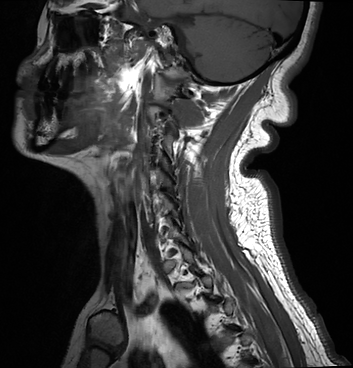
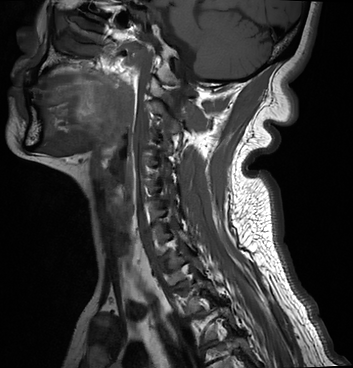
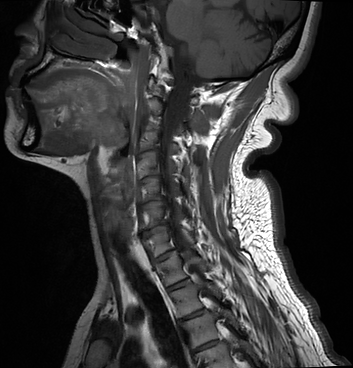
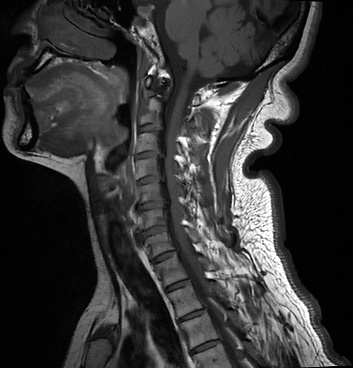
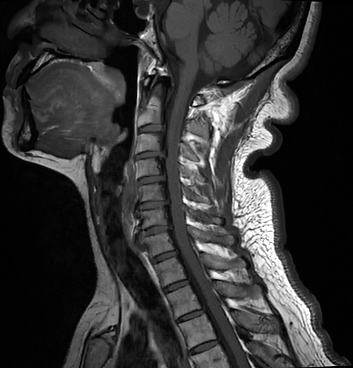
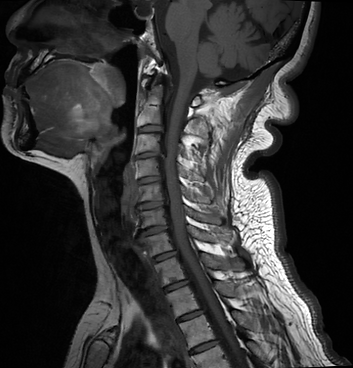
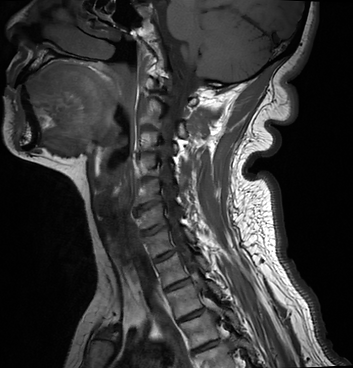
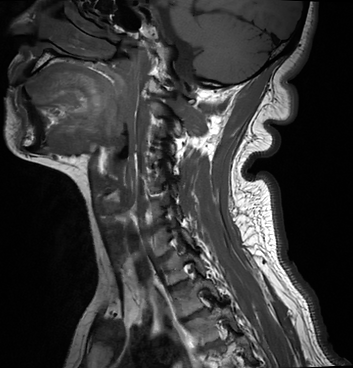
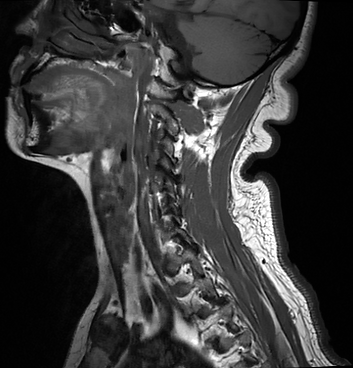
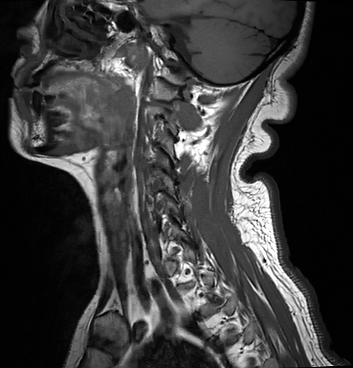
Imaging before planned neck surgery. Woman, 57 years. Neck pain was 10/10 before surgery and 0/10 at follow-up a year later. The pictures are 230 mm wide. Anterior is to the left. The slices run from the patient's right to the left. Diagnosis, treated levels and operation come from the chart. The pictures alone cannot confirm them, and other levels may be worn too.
Study: Cervical spine, sagittal T1-weighted MRI.
The clinical diagnosis was symptomatic cervical spondylosis. The treated levels are C5-C6 and C6-C7. The patient went on to anterior cervical discectomy and fusion at C5-C6 and C6-C7.